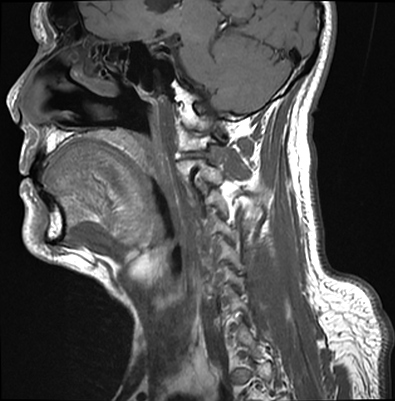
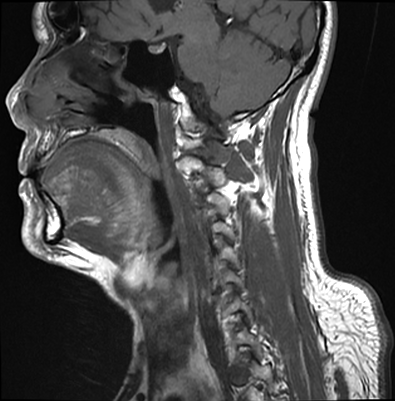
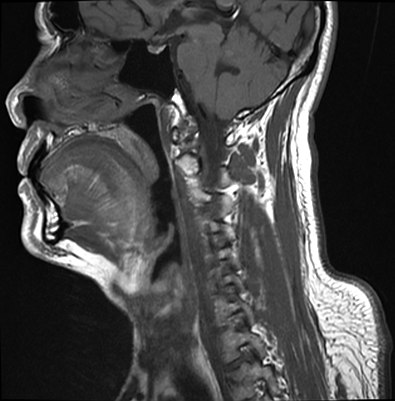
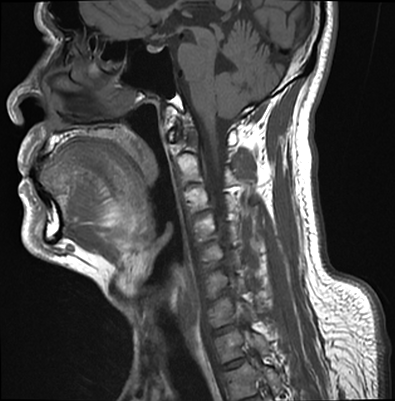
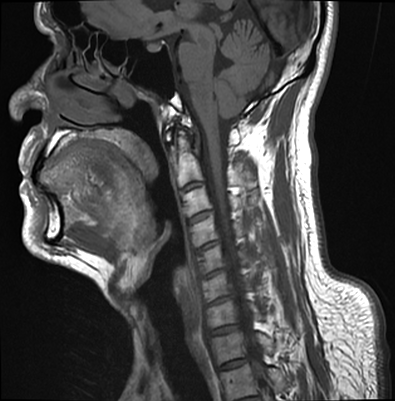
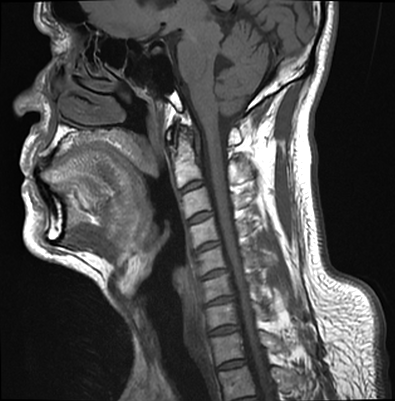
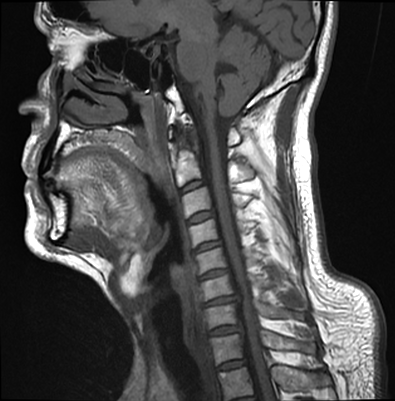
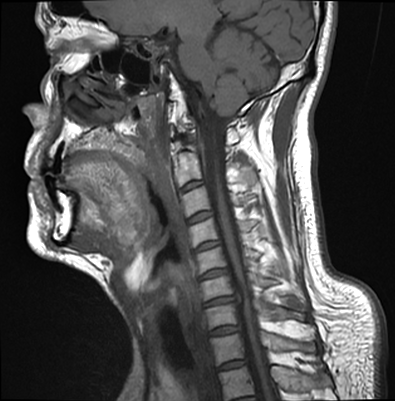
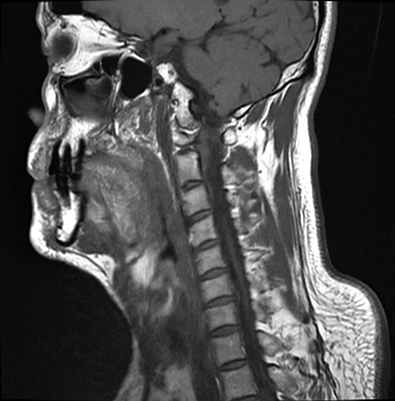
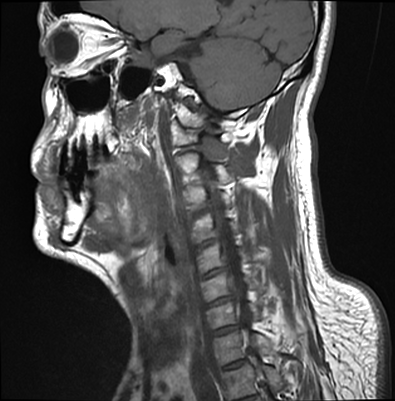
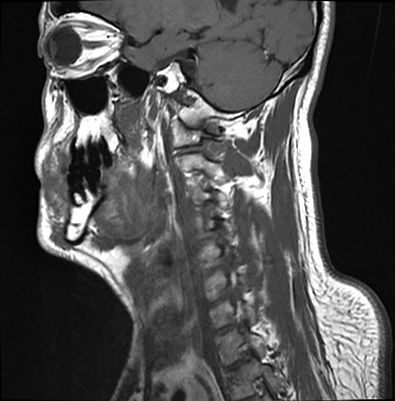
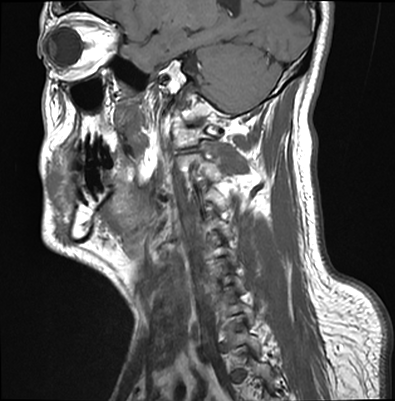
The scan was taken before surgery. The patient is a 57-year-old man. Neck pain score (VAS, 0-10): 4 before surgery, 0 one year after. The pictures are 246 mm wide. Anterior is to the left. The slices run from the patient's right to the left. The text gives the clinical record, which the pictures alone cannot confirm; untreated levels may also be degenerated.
- Cervical spine, sagittal T1 MRI.
- The clinical diagnosis was cervical spondylosis.
- The levels chosen for surgery are C5/C6 and C6/C7.
- Treatment: anterior discectomy and fusion, C5/C6 and C6/C7.